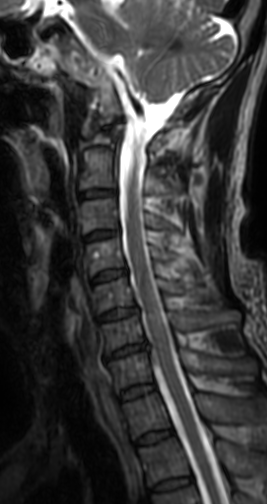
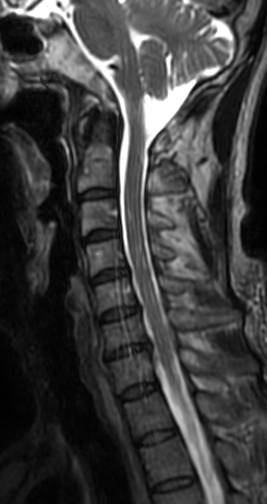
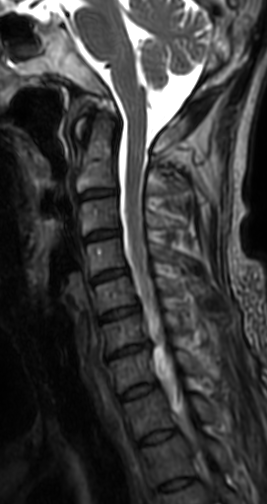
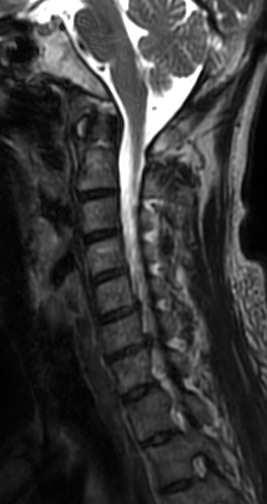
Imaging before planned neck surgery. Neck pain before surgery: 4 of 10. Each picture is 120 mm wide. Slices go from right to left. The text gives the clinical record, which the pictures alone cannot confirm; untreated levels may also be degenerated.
{"study": "T2-weighted MRI in the sagittal plane", "clinical_diagnosis": "spondylosis of the cervical spine", "levels": ["C5-6", "C6-7"], "operation": "anterior discectomy and fusion"}